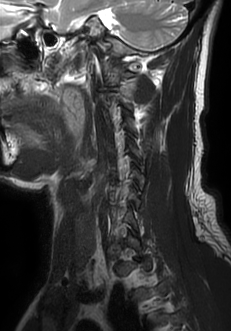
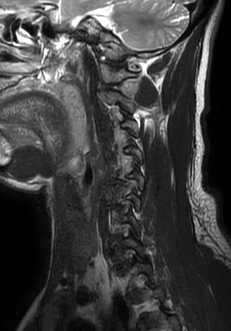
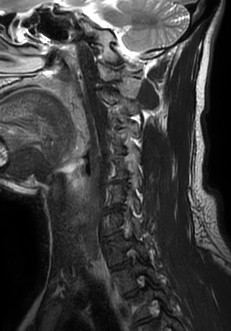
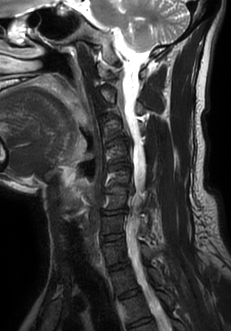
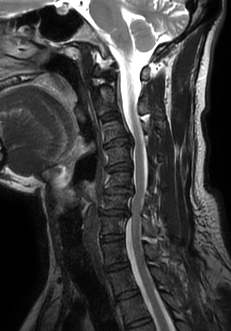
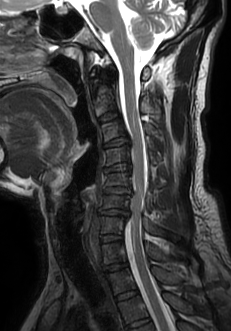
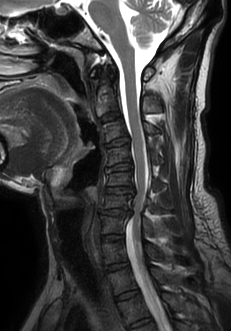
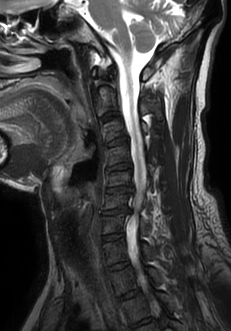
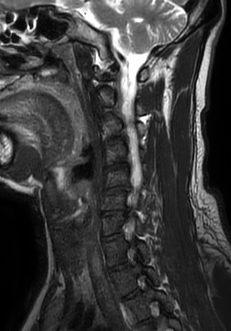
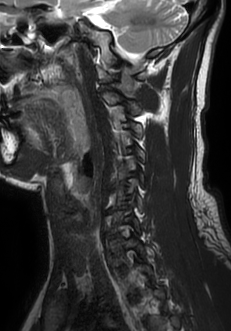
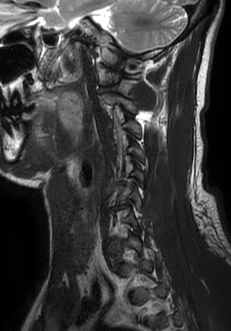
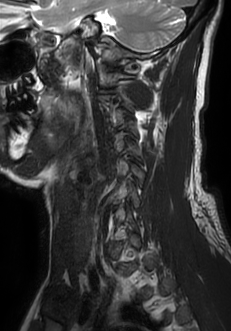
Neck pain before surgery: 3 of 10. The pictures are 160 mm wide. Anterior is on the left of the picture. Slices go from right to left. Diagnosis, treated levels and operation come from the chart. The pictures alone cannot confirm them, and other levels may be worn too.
This is a sagittal T2 MRI of the neck. The patient has symptomatic cervical spondylosis. Two disc levels were treated: C5/C6 and C6/C7. Treatment: anterior discectomy and fusion, C5/C6 and C6/C7.